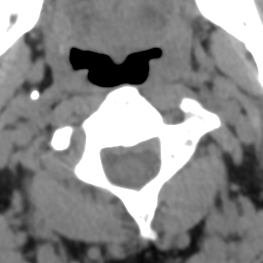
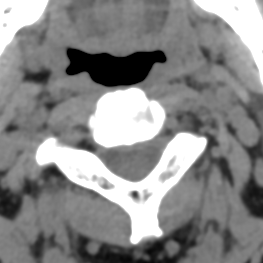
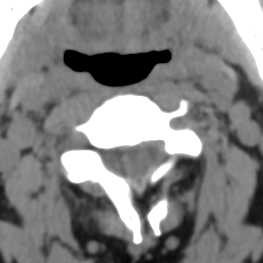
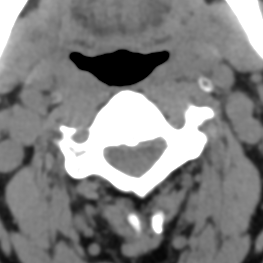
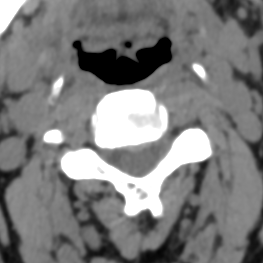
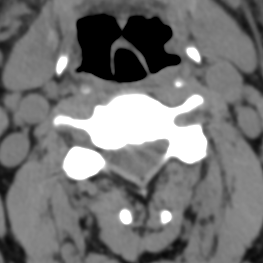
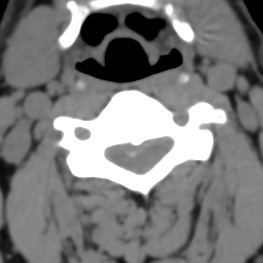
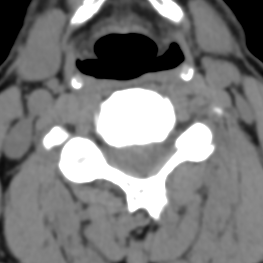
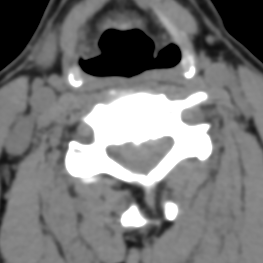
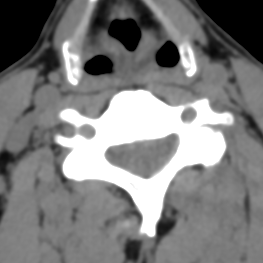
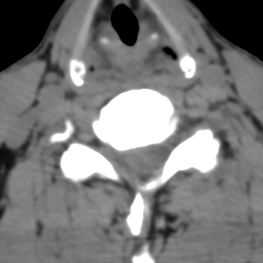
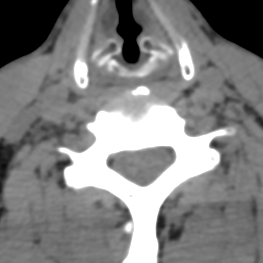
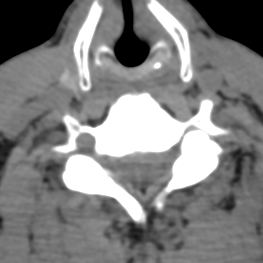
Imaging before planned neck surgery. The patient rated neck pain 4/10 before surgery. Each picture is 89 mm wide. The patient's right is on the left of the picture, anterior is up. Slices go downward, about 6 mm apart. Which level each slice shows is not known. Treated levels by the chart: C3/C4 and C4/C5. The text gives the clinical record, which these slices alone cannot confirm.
- Axial CT in a soft-tissue window of the cervical spine.
- The patient has cervical spondylosis.